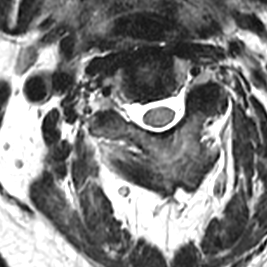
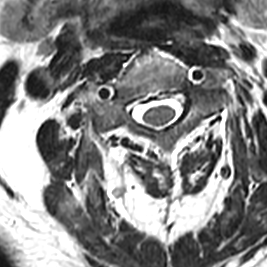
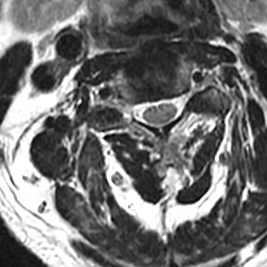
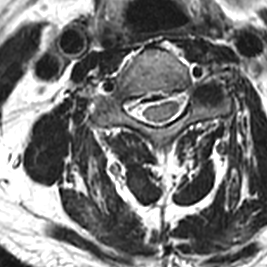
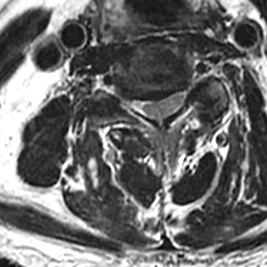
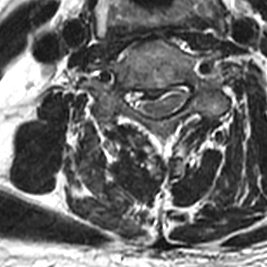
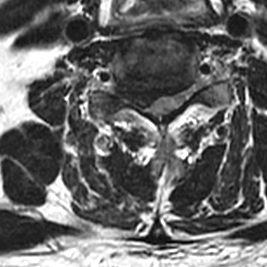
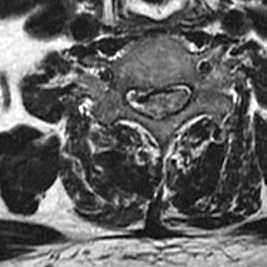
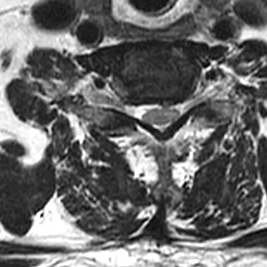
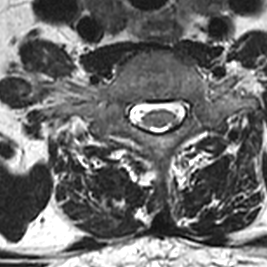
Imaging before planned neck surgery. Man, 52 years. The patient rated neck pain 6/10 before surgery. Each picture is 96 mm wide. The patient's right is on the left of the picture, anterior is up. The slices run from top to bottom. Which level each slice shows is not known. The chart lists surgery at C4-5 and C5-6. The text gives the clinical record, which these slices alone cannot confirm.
Study: Cervical spine, T2-weighted MRI in the axial plane.
The clinical diagnosis was symptomatic cervical spondylosis. Surgery was anterior cervical discectomy and fusion.